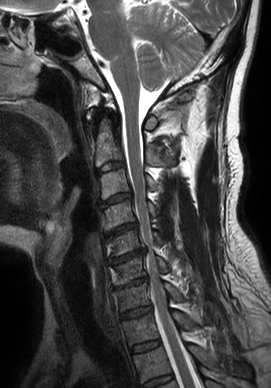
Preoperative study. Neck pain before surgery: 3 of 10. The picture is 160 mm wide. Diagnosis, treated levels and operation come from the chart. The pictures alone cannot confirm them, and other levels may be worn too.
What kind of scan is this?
This is a T2-weighted MRI in the sagittal plane of the neck.
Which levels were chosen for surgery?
C3/C4, C4/C5, C5/C6 and C6/C7.
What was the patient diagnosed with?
Symptomatic cervical spondylosis.
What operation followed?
Treatment: anterior cervical discectomy and fusion (ACDF), C3/C4, C4/C5, C5/C6 and C6/C7.